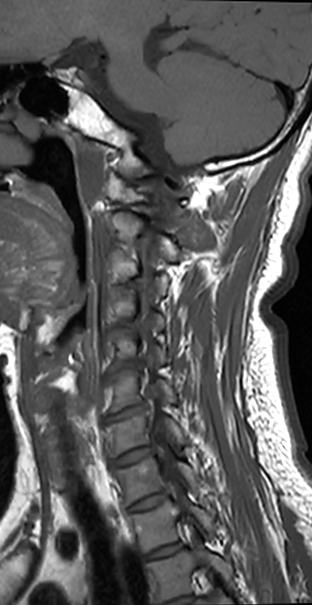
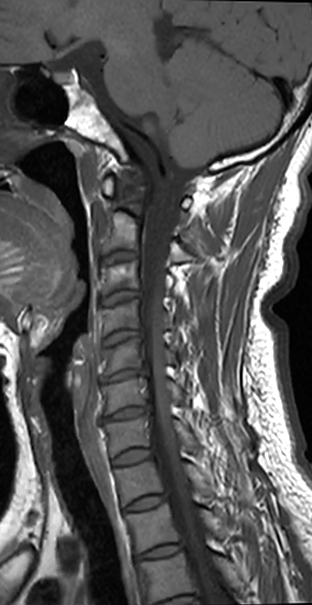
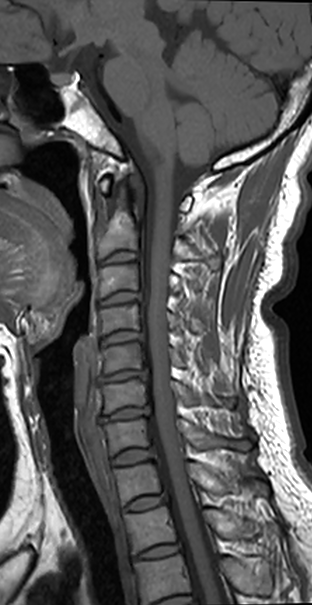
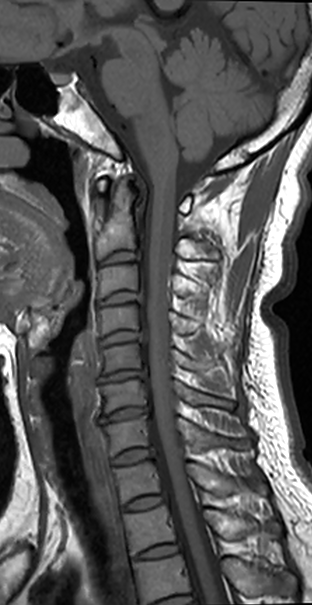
Images 1 to 4: sagittal T1 MRI.
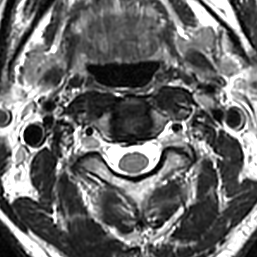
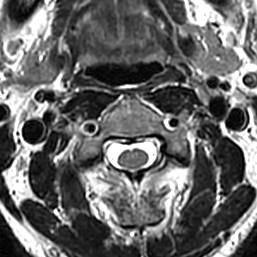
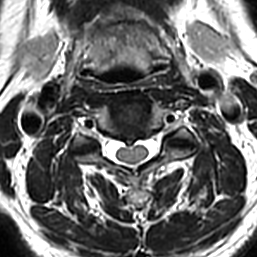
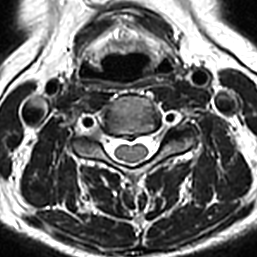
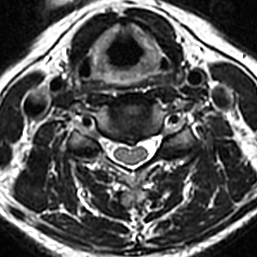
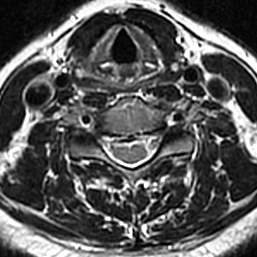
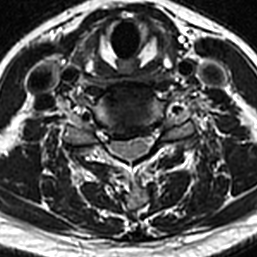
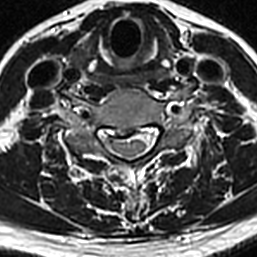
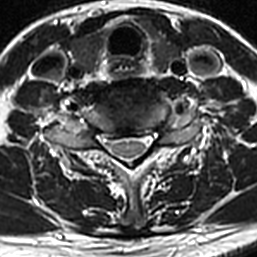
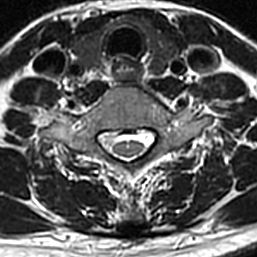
Images 5 to 14: T2-weighted MRI in the axial plane.
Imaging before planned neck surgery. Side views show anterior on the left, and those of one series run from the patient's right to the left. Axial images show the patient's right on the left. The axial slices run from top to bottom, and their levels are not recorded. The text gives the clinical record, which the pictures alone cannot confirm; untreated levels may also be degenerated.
- Clinical diagnosis: symptomatic cervical spondylosis.
- Surgery treated C4/C5, C5/C6 and C6/C7.
- Surgery was anterior discectomy and fusion at C4/C5, C5/C6 and C6/C7.